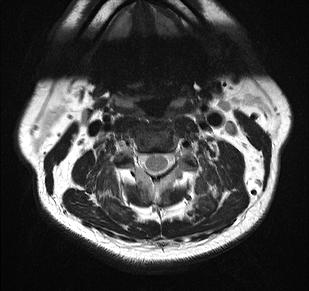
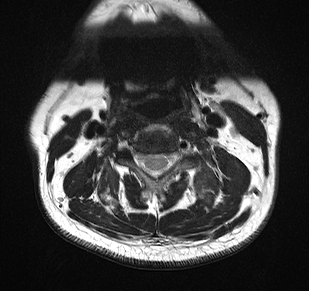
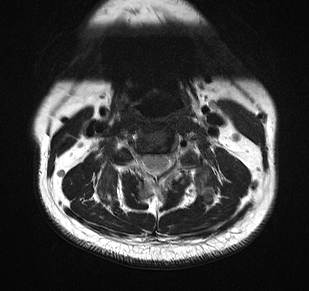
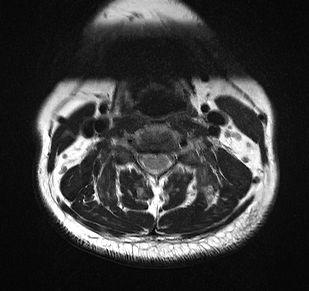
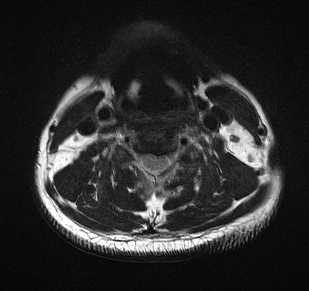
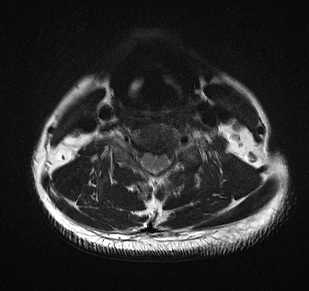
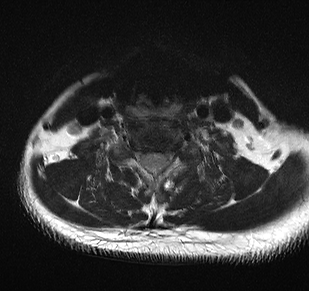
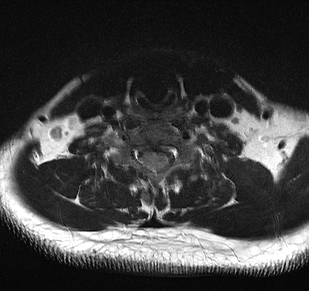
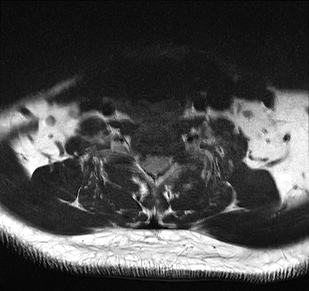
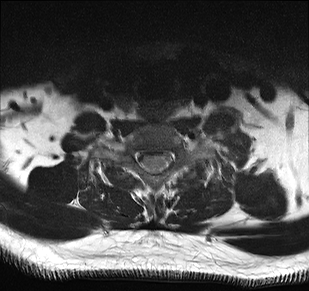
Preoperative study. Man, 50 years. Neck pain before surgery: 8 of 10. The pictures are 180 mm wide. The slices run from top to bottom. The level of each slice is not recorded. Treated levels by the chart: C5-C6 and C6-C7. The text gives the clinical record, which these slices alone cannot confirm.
Study: Cervical spine, axial T2-weighted MRI.
Diagnosis: cervical spondylosis. Surgery was anterior cervical discectomy and fusion (ACDF).